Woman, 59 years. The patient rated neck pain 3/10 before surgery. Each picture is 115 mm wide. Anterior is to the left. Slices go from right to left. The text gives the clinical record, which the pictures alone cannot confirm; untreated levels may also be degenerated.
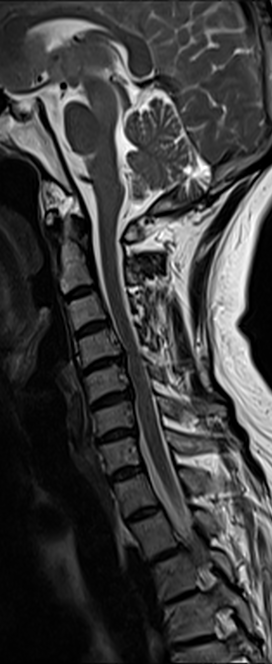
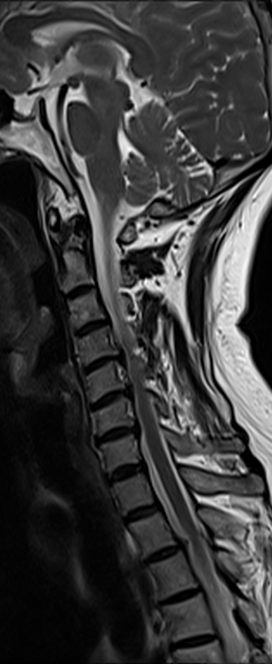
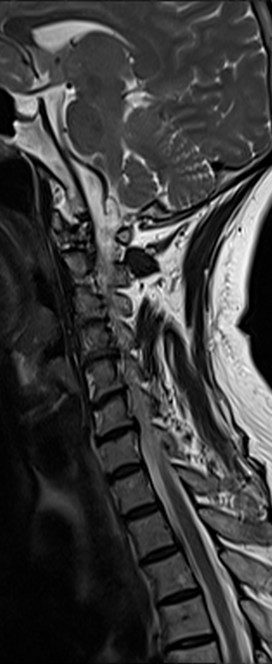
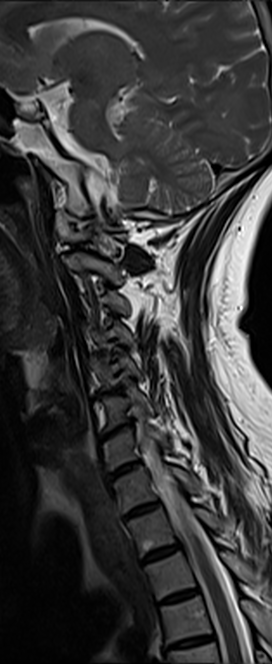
- Cervical spine, sagittal T2-weighted MRI.
- The patient has spondylosis of the cervical spine.
- Two disc levels were treated: C4/C5 and C5/C6.
- Surgery was anterior cervical discectomy and fusion at C4/C5 and C5/C6.